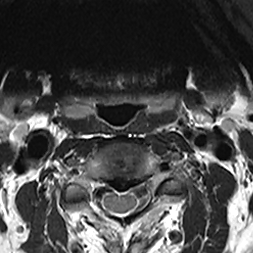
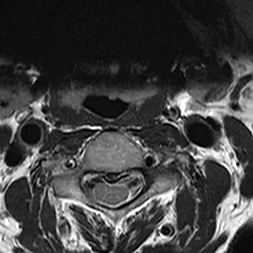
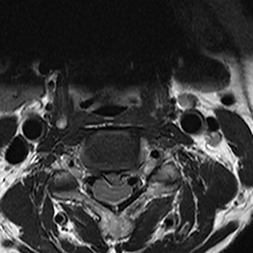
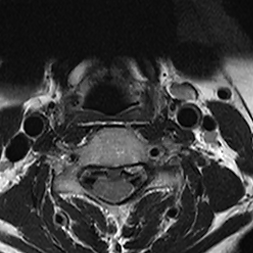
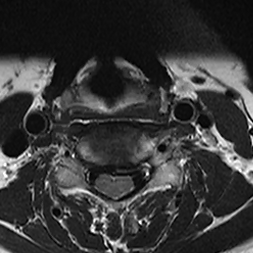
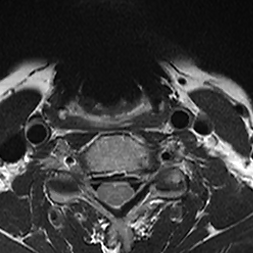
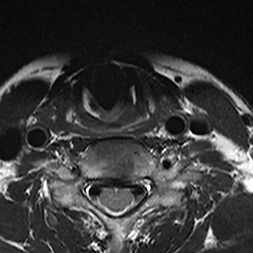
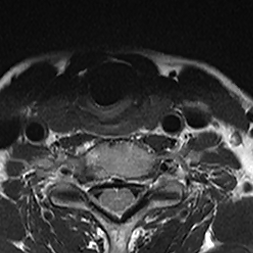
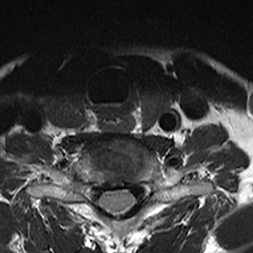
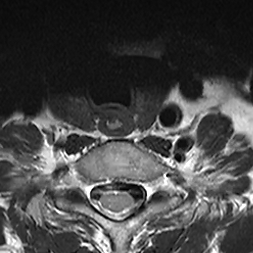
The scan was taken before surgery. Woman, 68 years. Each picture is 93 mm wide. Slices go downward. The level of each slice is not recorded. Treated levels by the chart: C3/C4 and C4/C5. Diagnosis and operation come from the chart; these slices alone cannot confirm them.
- This is a T2-weighted MRI in the axial plane of the neck.
- Clinical diagnosis: spondylosis of the cervical spine.
- Surgery was anterior discectomy and fusion.